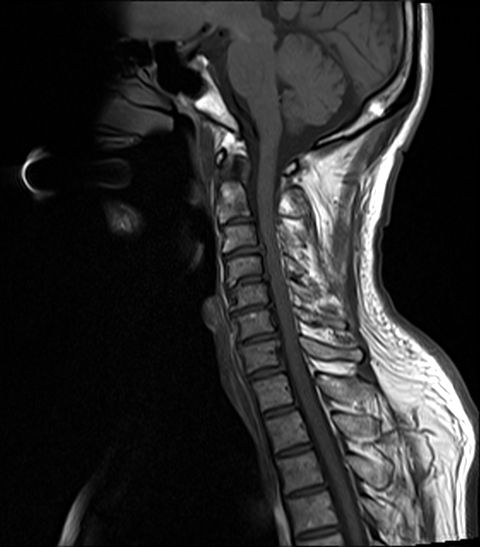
Image 1: T1-weighted MRI in the sagittal plane.
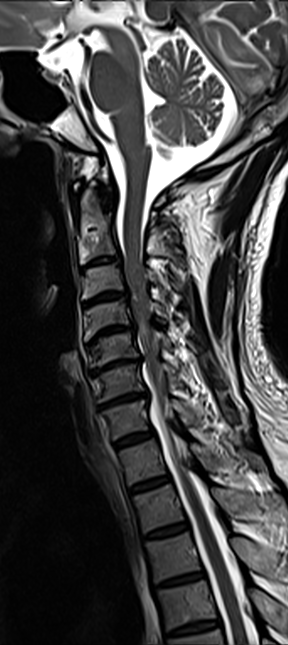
Image 2: sagittal T2-weighted MRI.
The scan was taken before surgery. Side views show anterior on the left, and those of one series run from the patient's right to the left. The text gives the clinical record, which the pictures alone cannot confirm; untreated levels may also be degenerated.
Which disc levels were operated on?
C4/C5 and C5/C6.
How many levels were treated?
Two levels.
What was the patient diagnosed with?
Cervical spondylosis.
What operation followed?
Surgery was hybrid anterior surgery combining discectomy and corpectomy with fusion at C4/C5 and C5/C6.